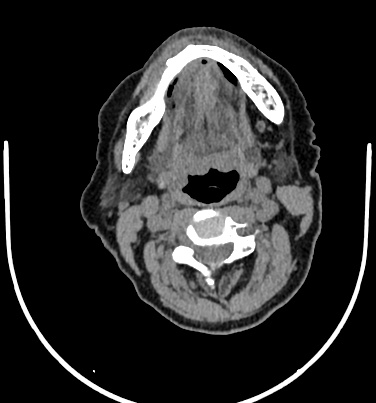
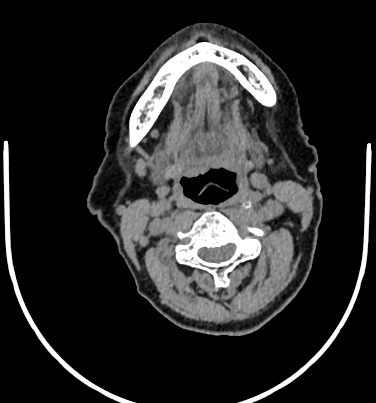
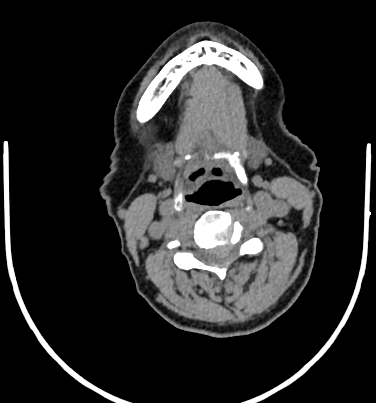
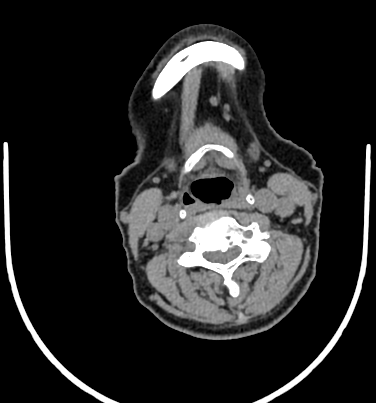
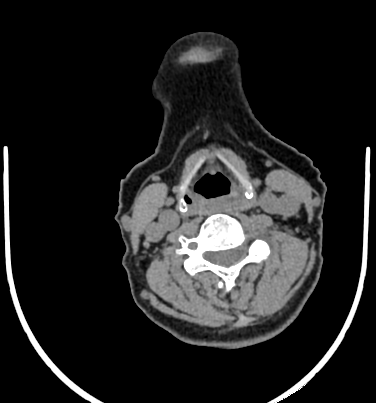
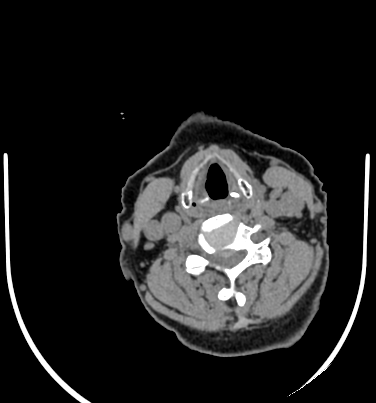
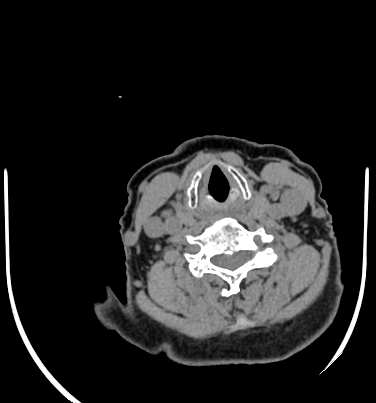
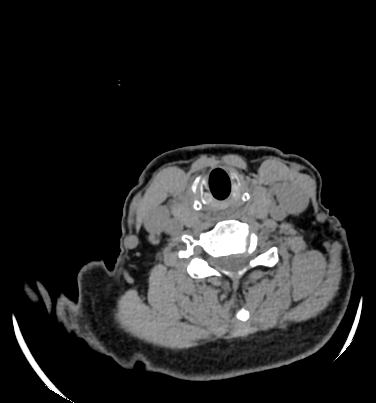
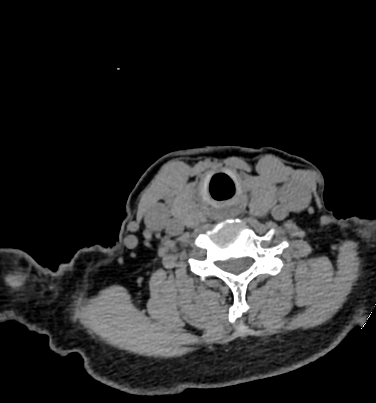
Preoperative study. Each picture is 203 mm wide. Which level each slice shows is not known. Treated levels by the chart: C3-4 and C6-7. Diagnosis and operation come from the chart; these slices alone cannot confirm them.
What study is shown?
Axial CT in a soft-tissue window of the cervical spine.
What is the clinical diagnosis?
Symptomatic cervical spondylosis.
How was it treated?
Treatment: anterior cervical discectomy and fusion (ACDF).